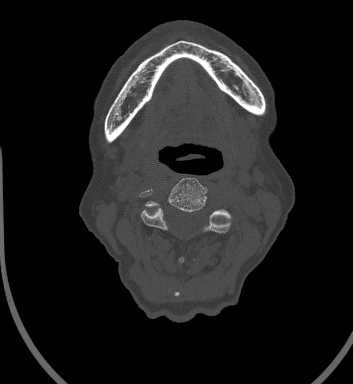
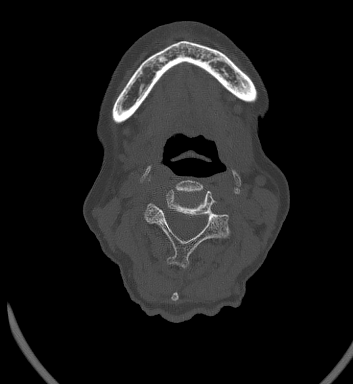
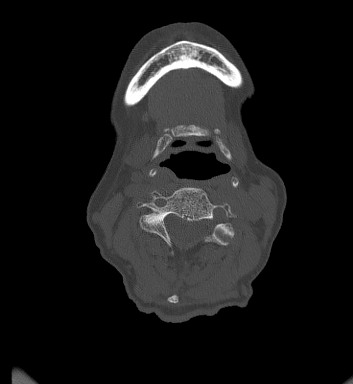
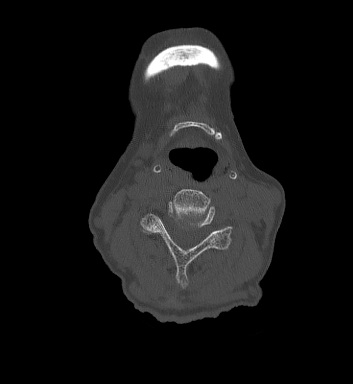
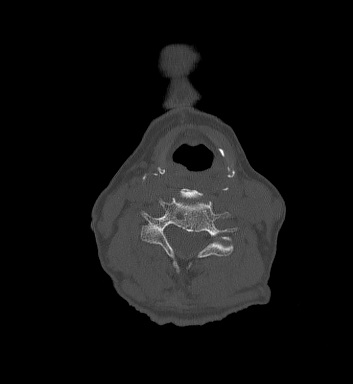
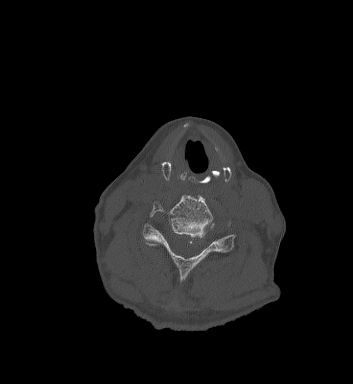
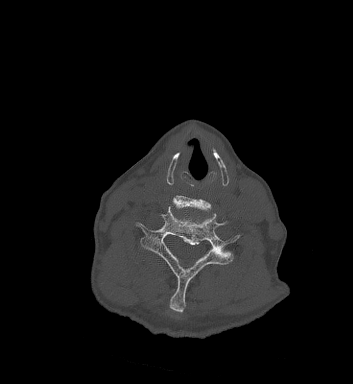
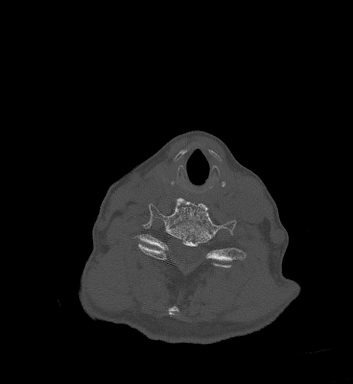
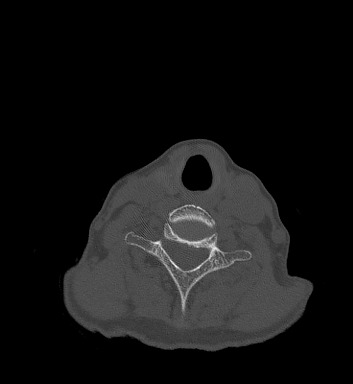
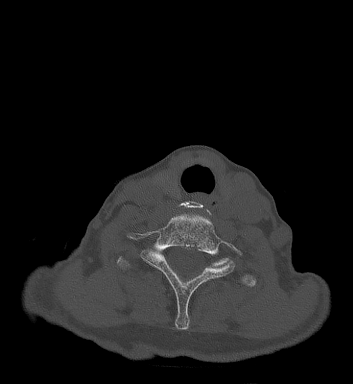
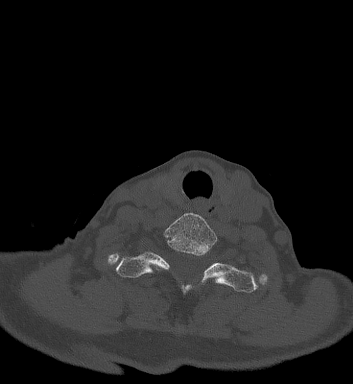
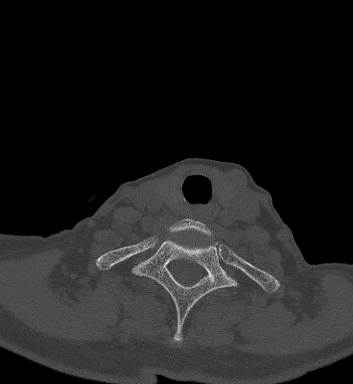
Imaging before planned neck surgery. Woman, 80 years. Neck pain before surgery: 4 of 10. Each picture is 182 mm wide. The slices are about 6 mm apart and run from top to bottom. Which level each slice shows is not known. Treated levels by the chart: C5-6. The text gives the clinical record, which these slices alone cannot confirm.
{"study": "axial CT", "clinical_diagnosis": "cervical spondylosis", "operation": "anterior cervical discectomy and fusion (ACDF)"}